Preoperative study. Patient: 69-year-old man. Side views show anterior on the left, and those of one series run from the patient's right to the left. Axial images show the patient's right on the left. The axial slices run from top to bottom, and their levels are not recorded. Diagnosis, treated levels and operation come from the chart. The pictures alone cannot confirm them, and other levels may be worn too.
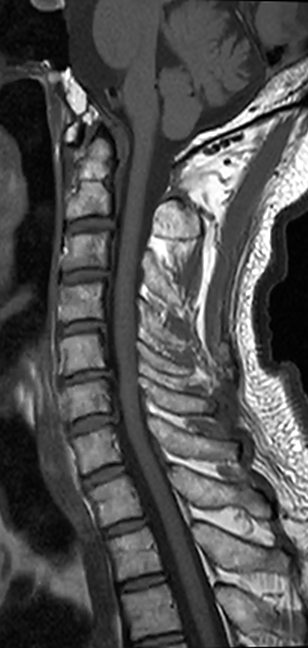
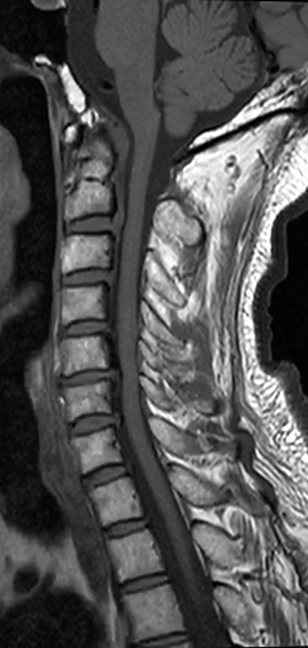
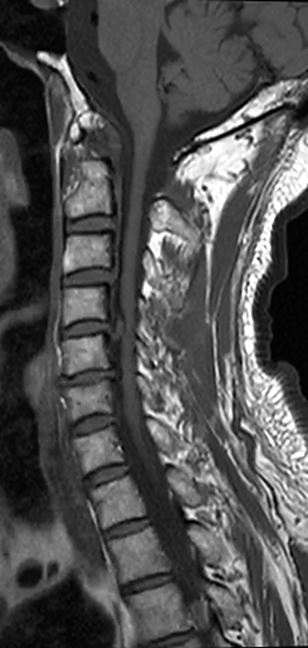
Images 1 to 3: sagittal T1-weighted MRI.
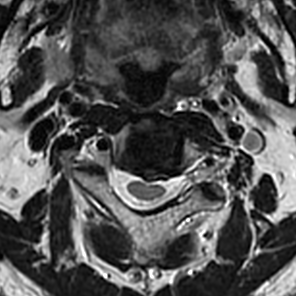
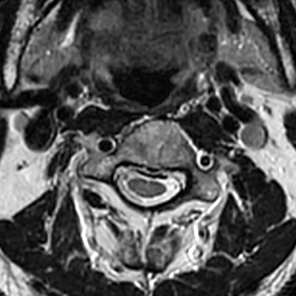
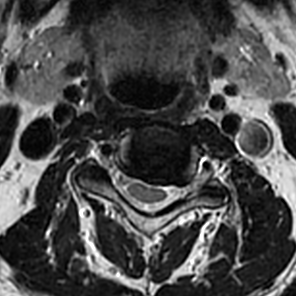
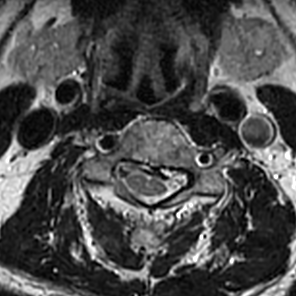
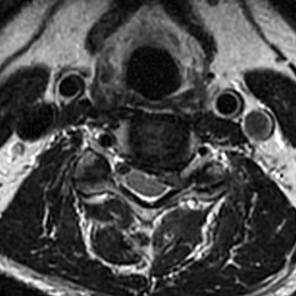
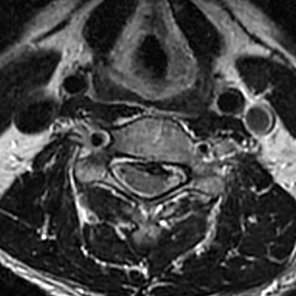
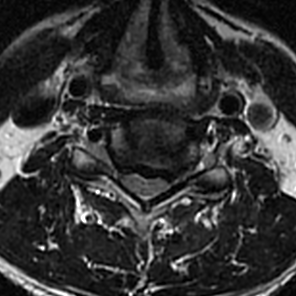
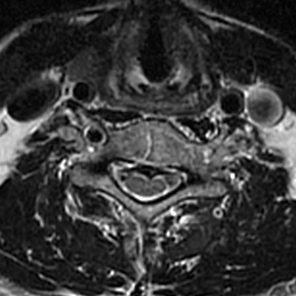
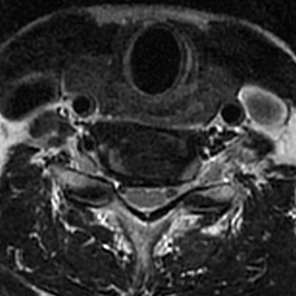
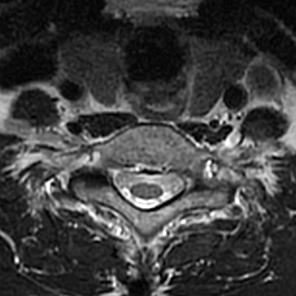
Images 4 to 13: transverse T2 MRI.
{"study": "cervical spine", "clinical_diagnosis": "spondylosis of the cervical spine", "levels": ["C4-5", "C5-6"], "operation": "anterior cervical discectomy and fusion"}